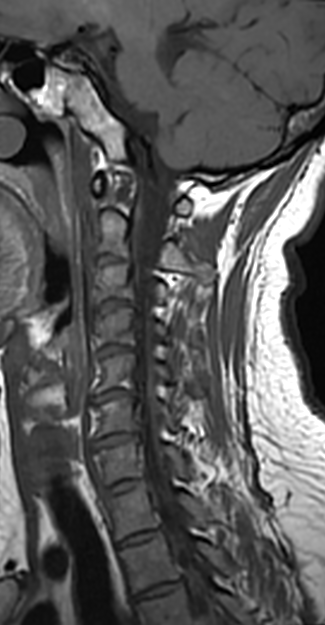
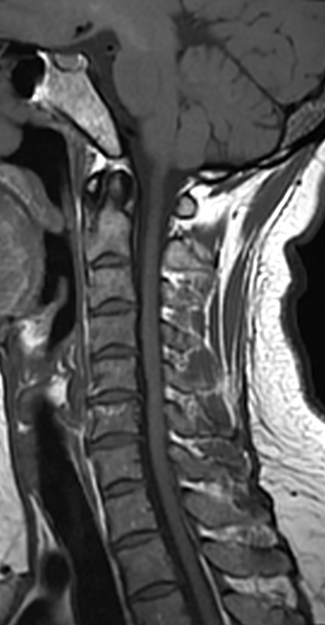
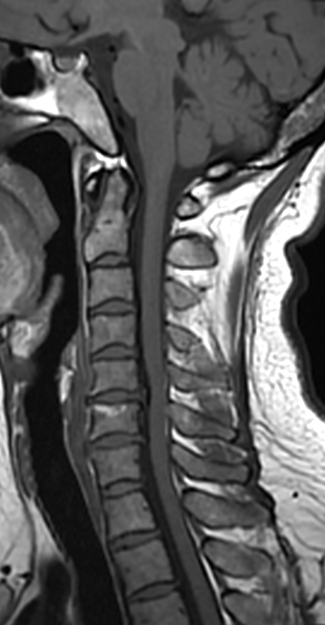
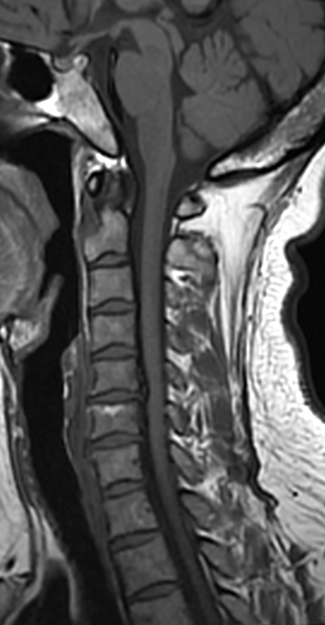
Images 1 to 4: T1-weighted MRI in the sagittal plane.
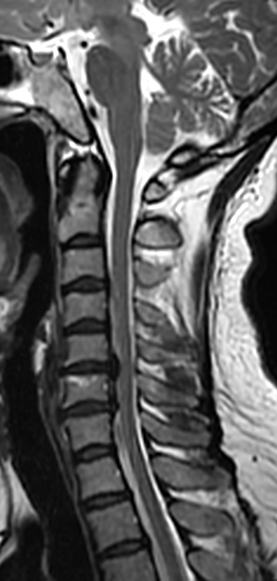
Image 5: sagittal T2 MRI.
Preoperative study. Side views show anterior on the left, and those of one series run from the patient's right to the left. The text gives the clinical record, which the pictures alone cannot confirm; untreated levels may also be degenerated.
- Diagnosis: cervical spondylosis.
- The treated levels are C5-6 and C6-7.
- The patient went on to anterior cervical discectomy and fusion at C5-6 and C6-7.